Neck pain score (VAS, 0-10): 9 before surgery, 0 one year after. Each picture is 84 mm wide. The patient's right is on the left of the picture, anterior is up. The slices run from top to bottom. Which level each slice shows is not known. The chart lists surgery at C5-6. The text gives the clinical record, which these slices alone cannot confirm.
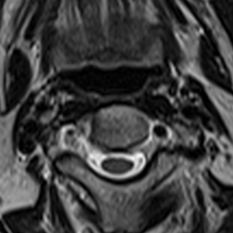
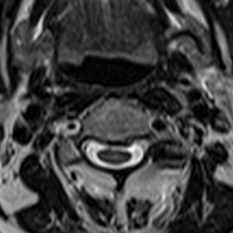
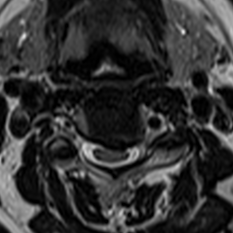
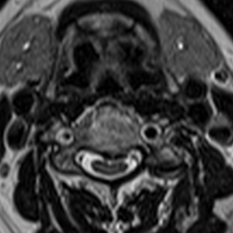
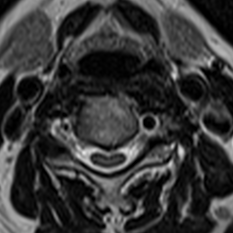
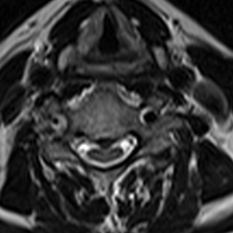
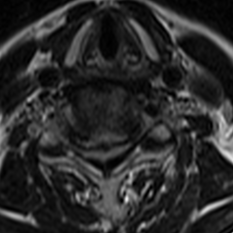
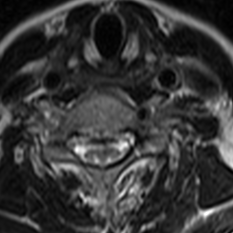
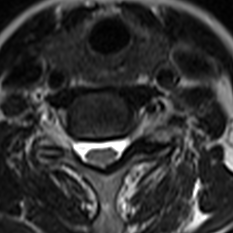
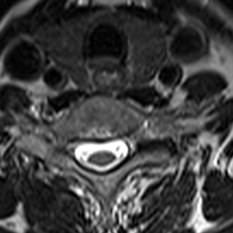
Axial T2-weighted MRI of the cervical spine. Diagnosis: cervical spondylosis. Surgery was ACDF.